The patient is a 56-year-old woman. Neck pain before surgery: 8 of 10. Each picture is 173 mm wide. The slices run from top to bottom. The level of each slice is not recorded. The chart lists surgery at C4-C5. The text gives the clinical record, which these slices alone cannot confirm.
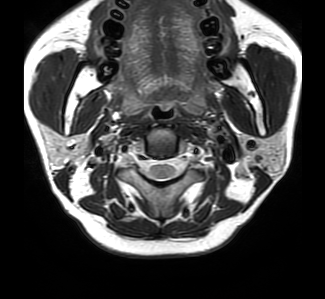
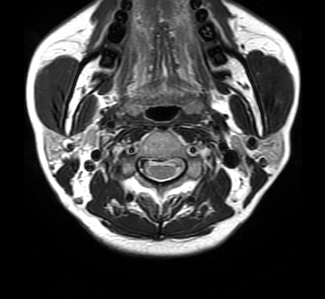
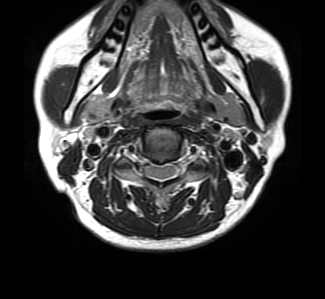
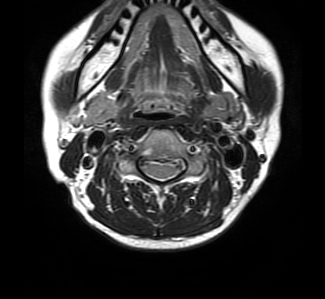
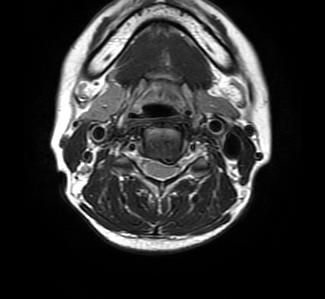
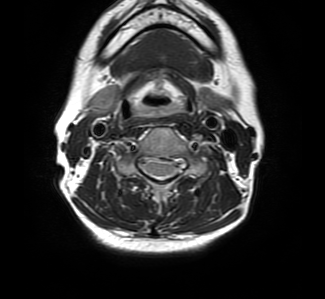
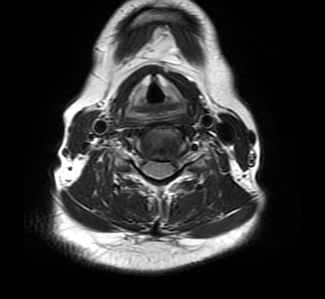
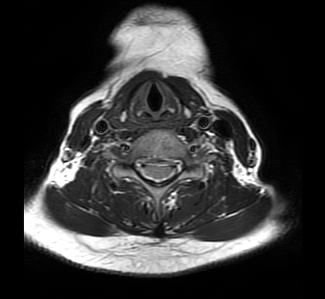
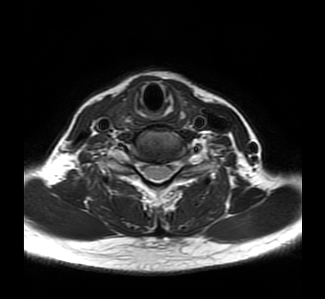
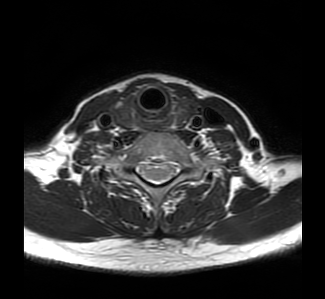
Study: This is a transverse T2 MRI of the neck.
The clinical diagnosis was symptomatic cervical spondylosis. The patient went on to anterior cervical discectomy and fusion (ACDF).